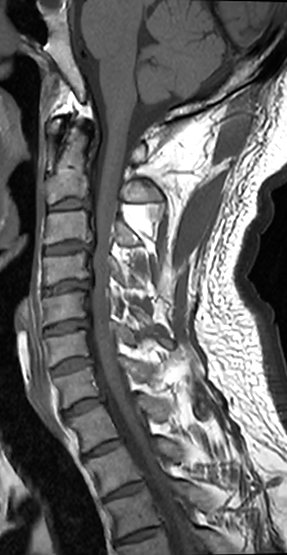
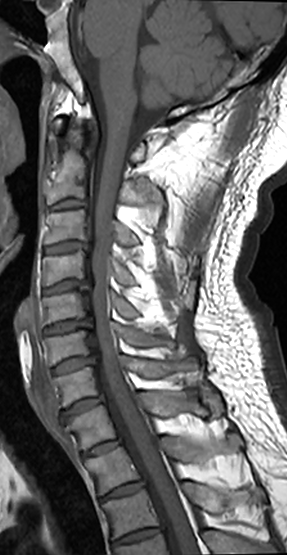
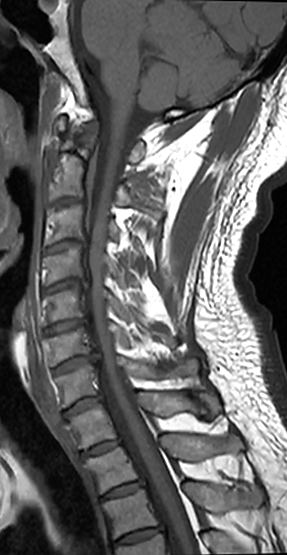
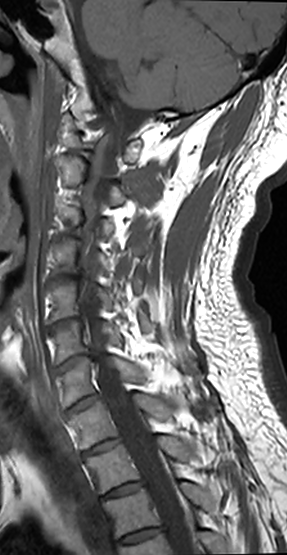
Images 1 to 4: sagittal T1-weighted MRI.
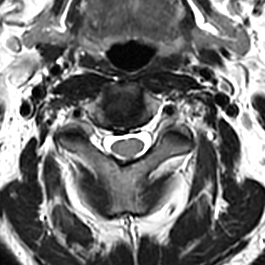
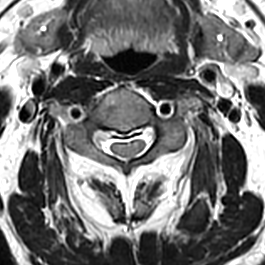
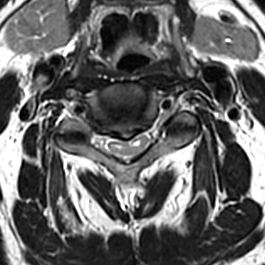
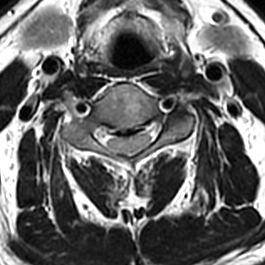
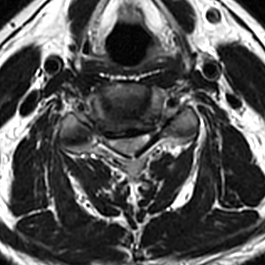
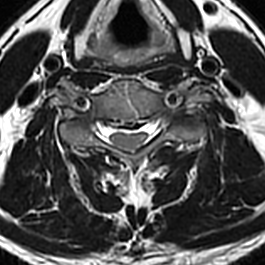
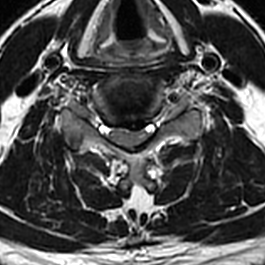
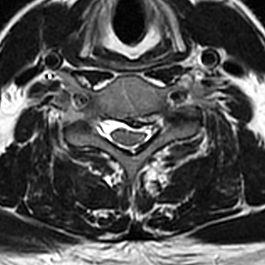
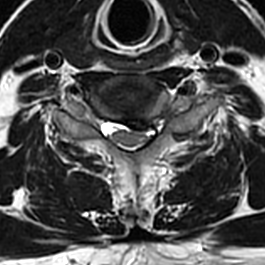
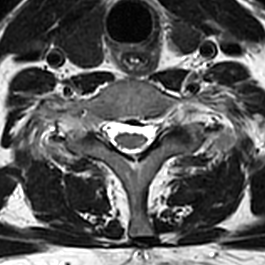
Images 5 to 14: axial T2-weighted MRI.
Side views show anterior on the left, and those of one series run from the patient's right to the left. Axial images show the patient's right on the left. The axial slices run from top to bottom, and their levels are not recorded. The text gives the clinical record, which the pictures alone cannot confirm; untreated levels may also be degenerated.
Clinical diagnosis: cervical spondylosis with both myelopathy and radiculopathy. The treated levels are C4-5, C5-6 and C6-7.